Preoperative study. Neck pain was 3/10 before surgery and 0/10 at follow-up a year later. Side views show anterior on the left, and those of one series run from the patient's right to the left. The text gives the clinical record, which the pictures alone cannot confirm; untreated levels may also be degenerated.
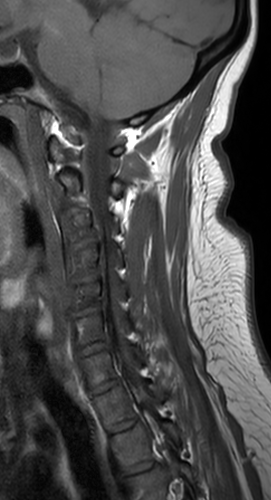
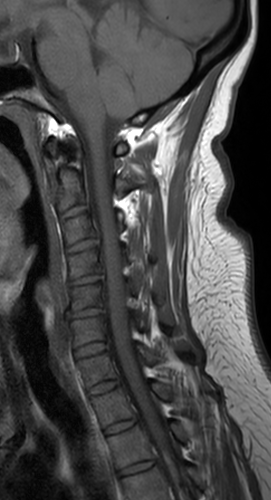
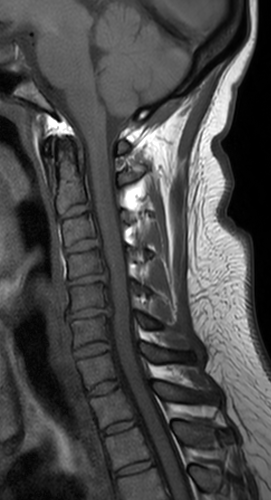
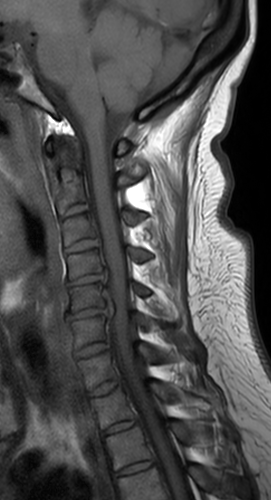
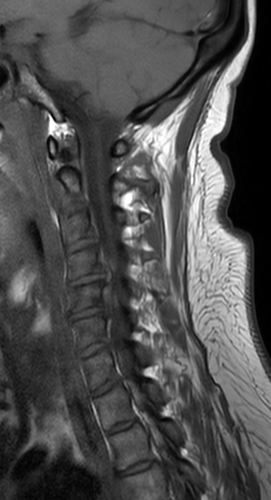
Images 1 to 5: sagittal T1-weighted MRI.
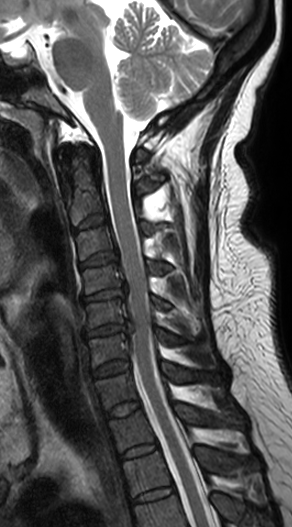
Image 6: sagittal T2 MRI.
The patient has symptomatic cervical spondylosis. Two disc levels were treated: C4-5 and C5-6. The patient went on to anterior cervical discectomy and fusion at C4-5 and C5-6.